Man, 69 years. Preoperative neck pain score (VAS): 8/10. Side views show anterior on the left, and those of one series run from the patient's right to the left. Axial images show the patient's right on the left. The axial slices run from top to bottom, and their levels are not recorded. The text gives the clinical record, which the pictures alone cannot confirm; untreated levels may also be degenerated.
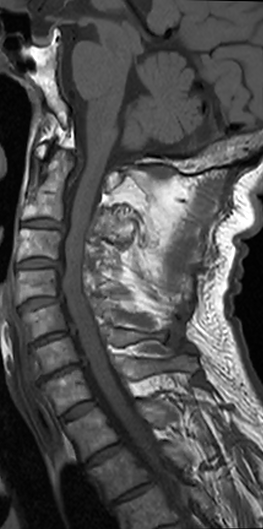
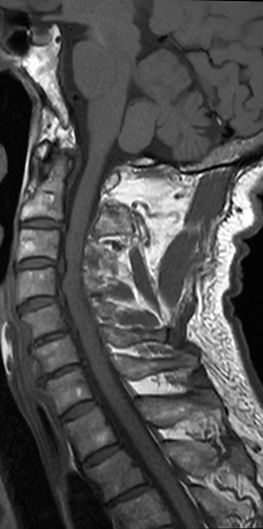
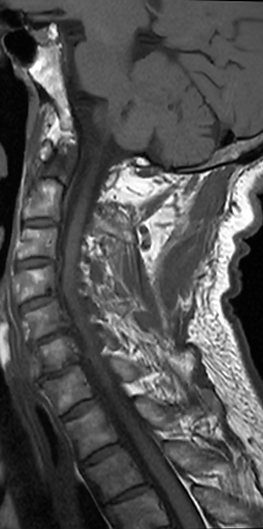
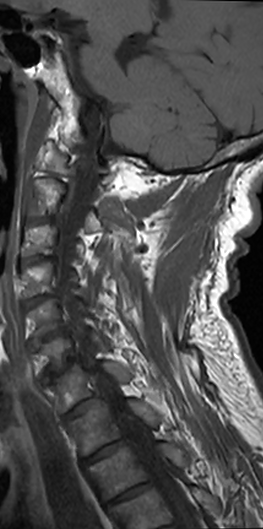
Images 1 to 4: sagittal T1-weighted MRI.
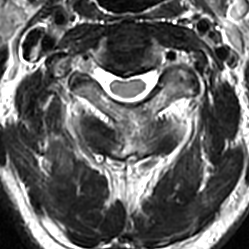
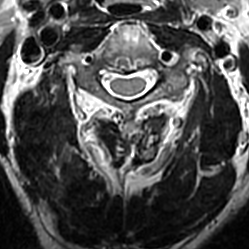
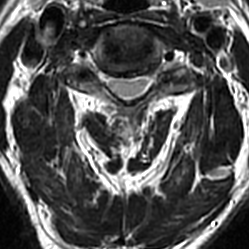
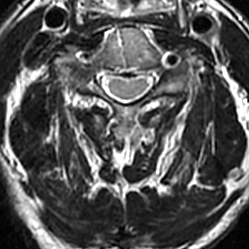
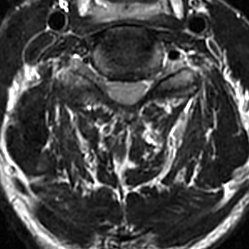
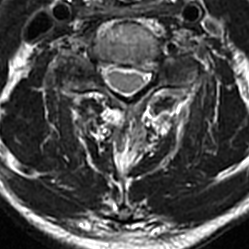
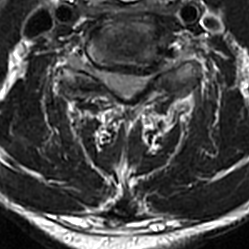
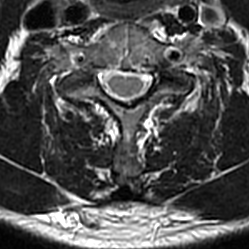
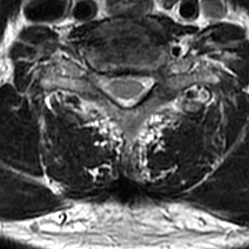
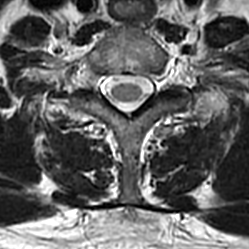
Images 5 to 14: T2-weighted MRI in the axial plane.
The patient has cervical spondylosis. Surgery treated C3-4, C4-5 and C5-6. Treatment: anterior cervical discectomy and fusion, C3-4, C4-5 and C5-6.